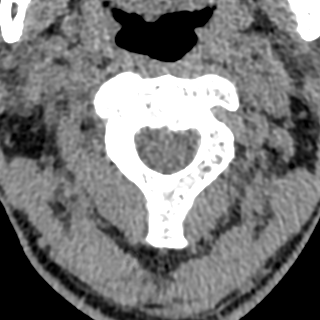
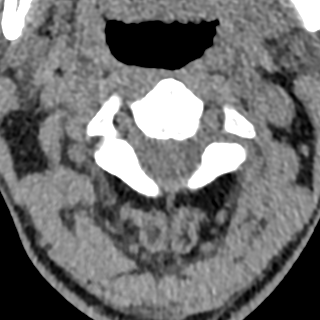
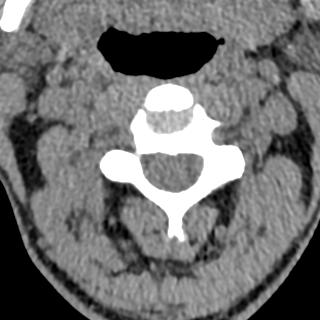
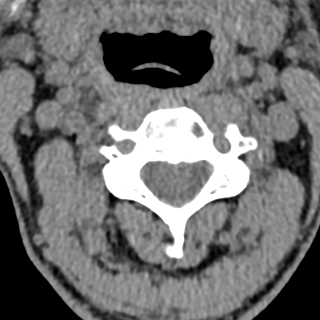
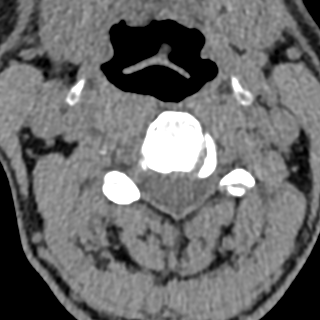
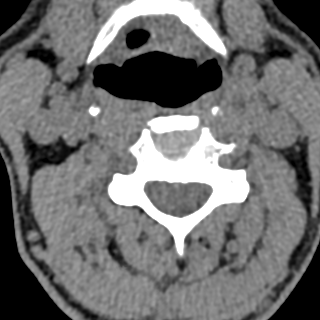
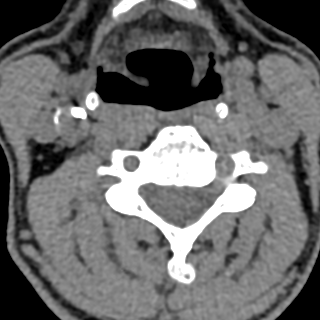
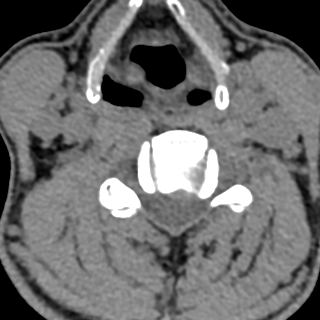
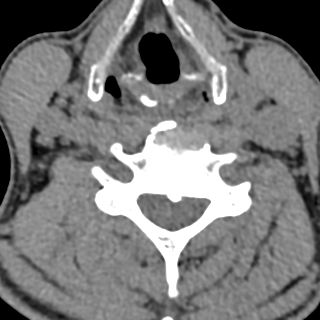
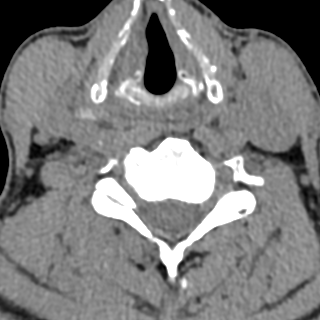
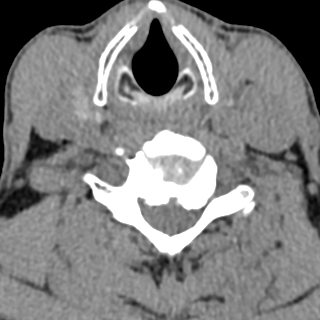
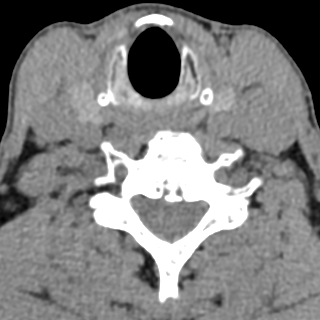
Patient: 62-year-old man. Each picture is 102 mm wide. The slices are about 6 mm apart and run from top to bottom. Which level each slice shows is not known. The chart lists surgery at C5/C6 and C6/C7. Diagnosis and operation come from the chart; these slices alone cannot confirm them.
Cervical spine, transverse CT. The patient has cervical spondylosis. The patient went on to anterior cervical discectomy and fusion (ACDF).